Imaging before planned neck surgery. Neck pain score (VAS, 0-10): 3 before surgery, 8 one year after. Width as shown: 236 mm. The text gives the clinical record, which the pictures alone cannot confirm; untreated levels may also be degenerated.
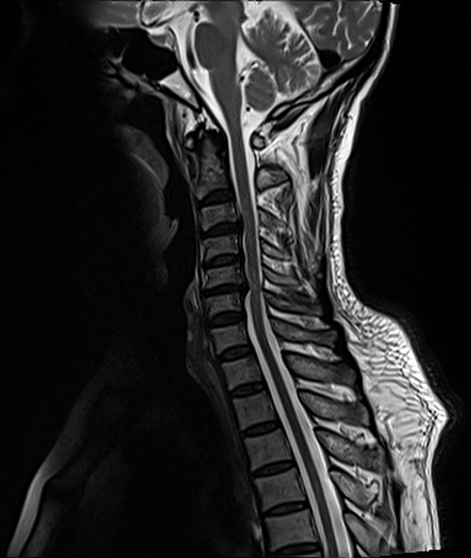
{"study": "sagittal T2 MRI", "clinical_diagnosis": "symptomatic cervical spondylosis", "levels": ["C3-4", "C4-5", "C5-6"], "operation": "ACDF"}